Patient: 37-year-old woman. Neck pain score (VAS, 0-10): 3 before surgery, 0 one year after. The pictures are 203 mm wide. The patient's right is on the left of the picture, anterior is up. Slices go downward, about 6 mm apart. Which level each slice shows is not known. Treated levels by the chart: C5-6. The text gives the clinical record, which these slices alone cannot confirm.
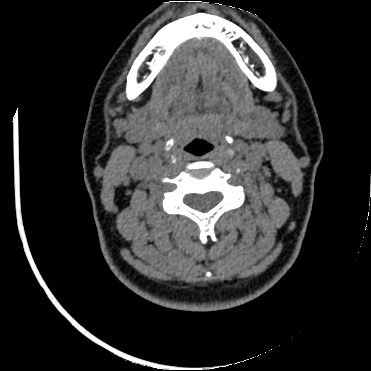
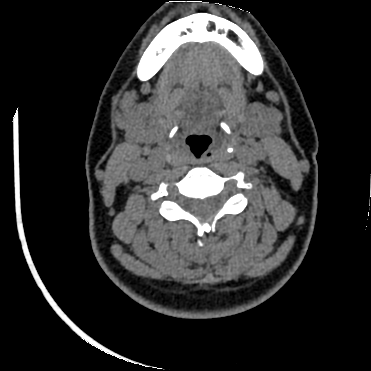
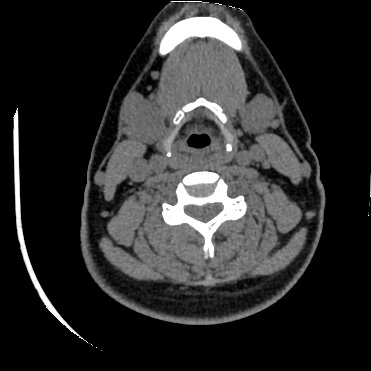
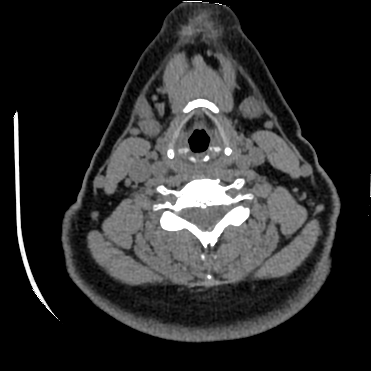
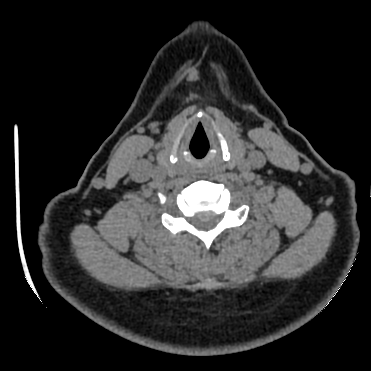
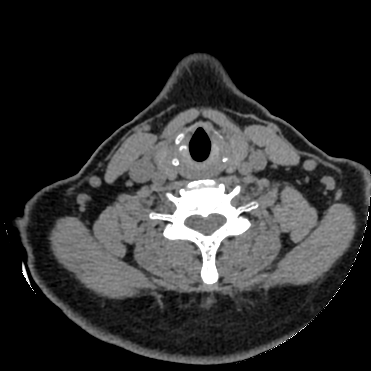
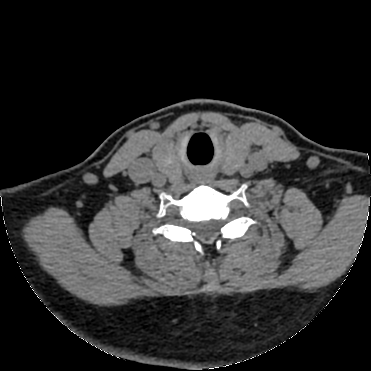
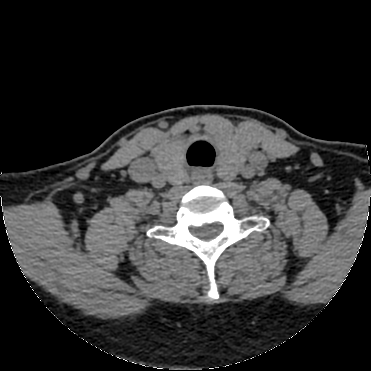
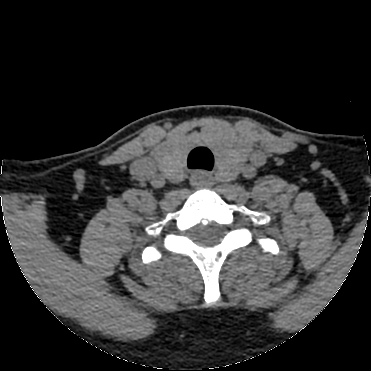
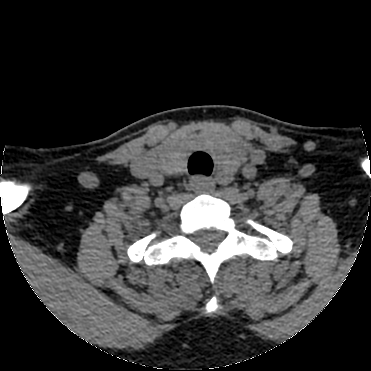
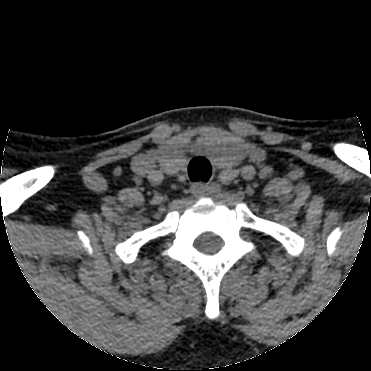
- This is a transverse CT of the neck.
- Clinical diagnosis: symptomatic cervical spondylosis.
- The patient went on to ACDF.